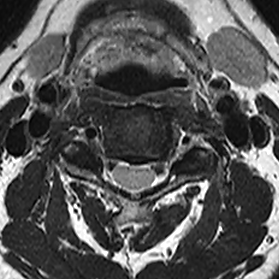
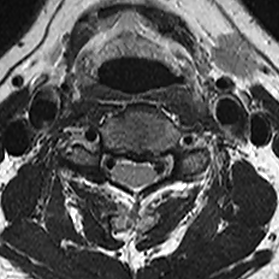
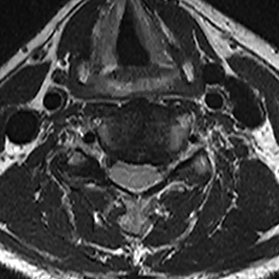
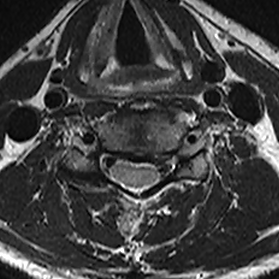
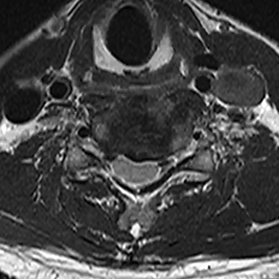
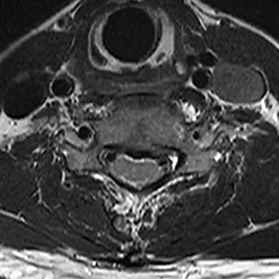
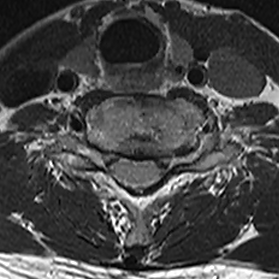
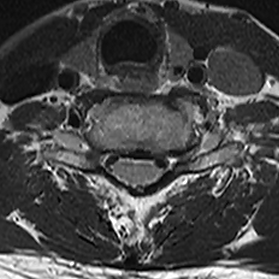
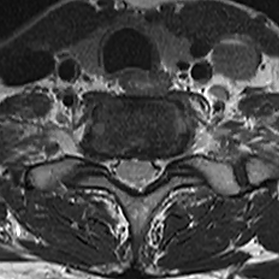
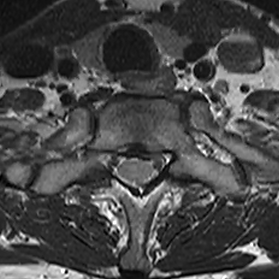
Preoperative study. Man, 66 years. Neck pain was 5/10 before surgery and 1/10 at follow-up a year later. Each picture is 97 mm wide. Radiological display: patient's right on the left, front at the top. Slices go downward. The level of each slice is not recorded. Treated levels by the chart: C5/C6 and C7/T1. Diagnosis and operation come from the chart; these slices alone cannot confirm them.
This is a T2-weighted MRI in the axial plane of the neck. The patient has symptomatic cervical spondylosis. Treatment: anterior cervical discectomy and fusion (ACDF).